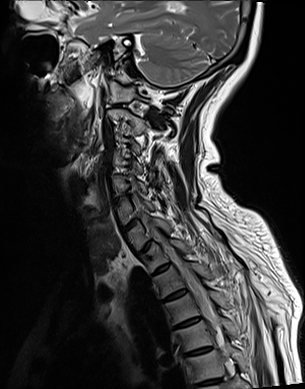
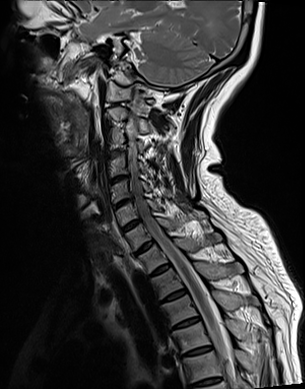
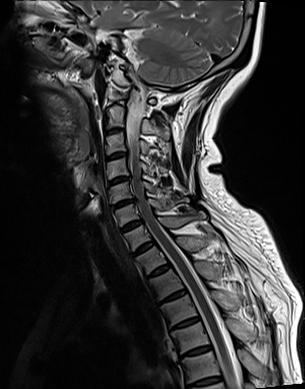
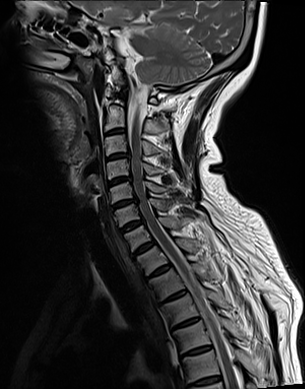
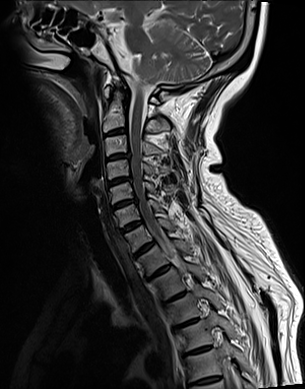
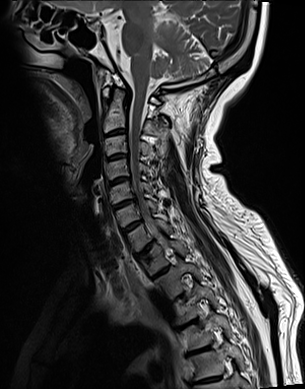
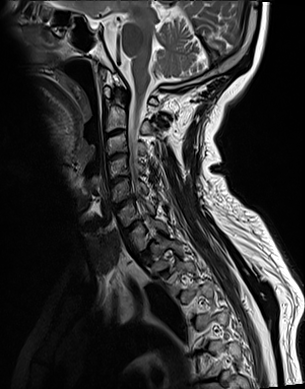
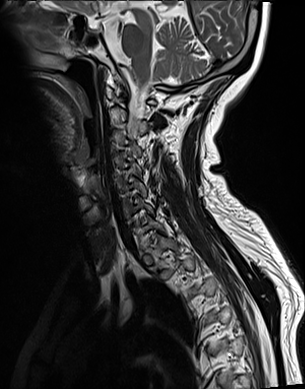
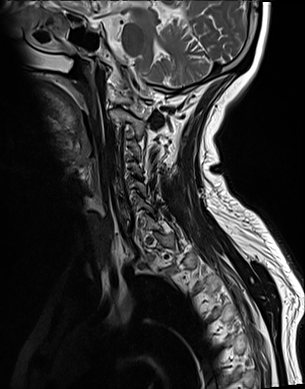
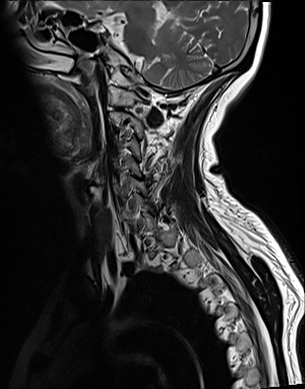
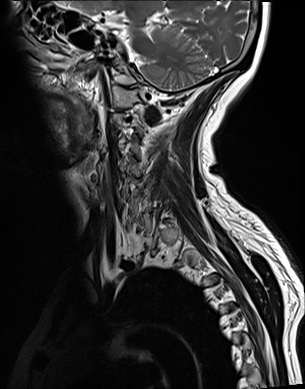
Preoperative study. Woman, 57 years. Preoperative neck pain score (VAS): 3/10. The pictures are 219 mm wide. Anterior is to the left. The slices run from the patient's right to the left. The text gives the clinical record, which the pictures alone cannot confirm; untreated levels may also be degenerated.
This is a sagittal T2 MRI of the neck. The clinical diagnosis was symptomatic cervical spondylosis. The levels chosen for surgery are C3-4, C4-5, C5-6 and C6-7. The patient went on to anterior discectomy and fusion at C3-4, C4-5, C5-6 and C6-7.